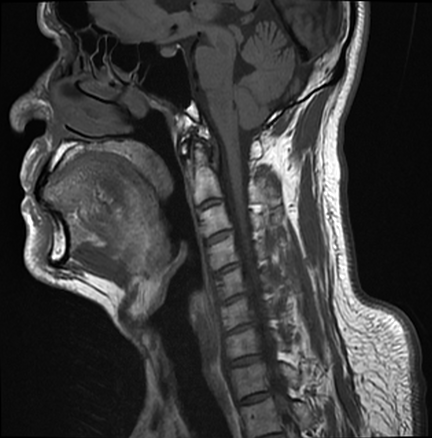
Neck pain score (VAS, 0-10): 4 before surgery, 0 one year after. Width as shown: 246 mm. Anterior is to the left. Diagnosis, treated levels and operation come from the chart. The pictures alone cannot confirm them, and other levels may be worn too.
Study: Cervical spine, T1-weighted MRI in the sagittal plane.
The clinical diagnosis was cervical spondylosis. Surgery treated C5-C6 and C6-C7. Surgery was anterior discectomy and fusion at C5-C6 and C6-C7.